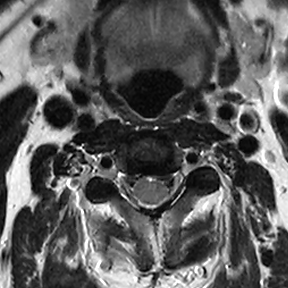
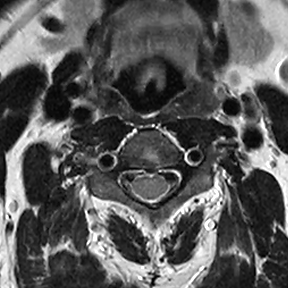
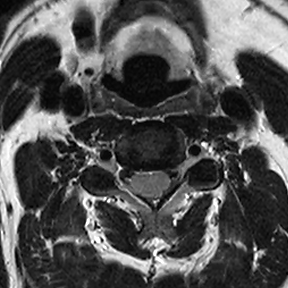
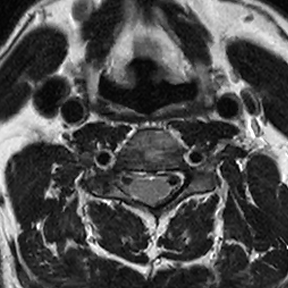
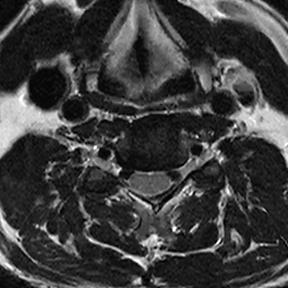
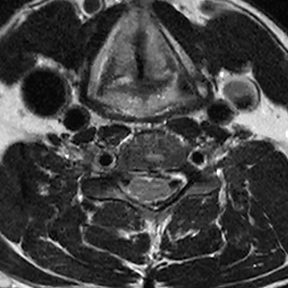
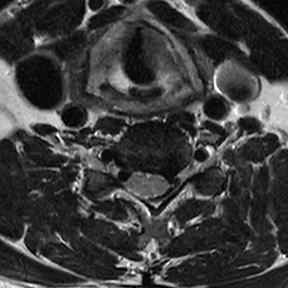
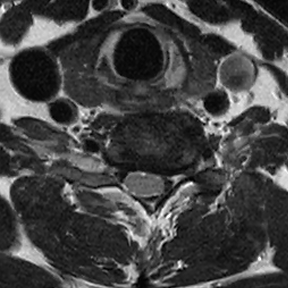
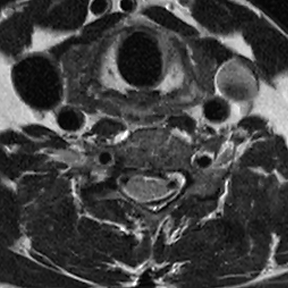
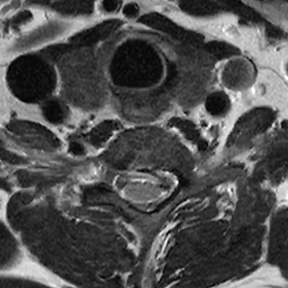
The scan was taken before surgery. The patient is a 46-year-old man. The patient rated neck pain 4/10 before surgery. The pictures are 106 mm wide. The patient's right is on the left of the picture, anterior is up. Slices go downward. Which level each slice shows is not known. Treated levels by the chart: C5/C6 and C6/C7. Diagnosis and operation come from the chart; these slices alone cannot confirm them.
Cervical spine, transverse T2 MRI. Diagnosis: cervical spondylosis.